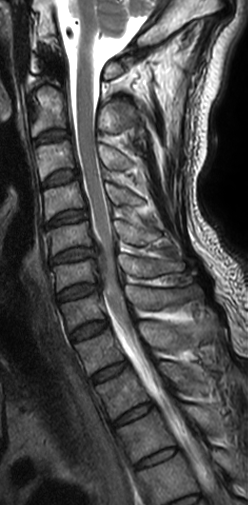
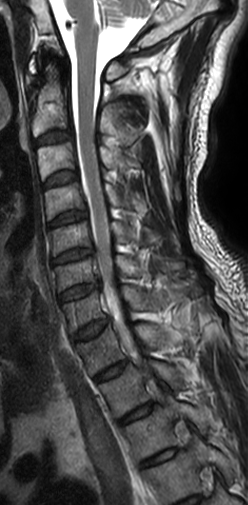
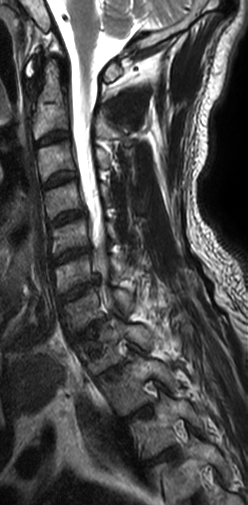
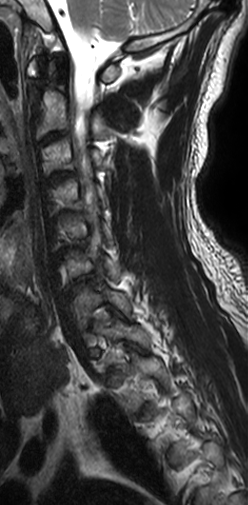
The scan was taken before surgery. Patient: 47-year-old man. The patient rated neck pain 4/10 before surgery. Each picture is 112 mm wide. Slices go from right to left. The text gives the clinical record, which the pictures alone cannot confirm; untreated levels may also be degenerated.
- Cervical spine, sagittal T2-weighted MRI.
- The clinical diagnosis was spondylosis of the cervical spine.
- The levels chosen for surgery are C5-6 and C6-7.
- Treatment: anterior cervical corpectomy and fusion (ACCF) of C6 (C5-6 and C6-7).